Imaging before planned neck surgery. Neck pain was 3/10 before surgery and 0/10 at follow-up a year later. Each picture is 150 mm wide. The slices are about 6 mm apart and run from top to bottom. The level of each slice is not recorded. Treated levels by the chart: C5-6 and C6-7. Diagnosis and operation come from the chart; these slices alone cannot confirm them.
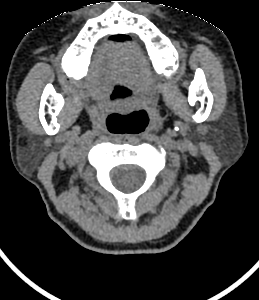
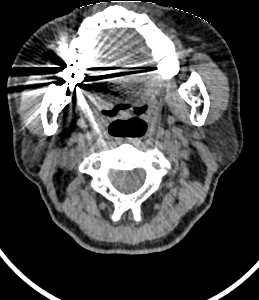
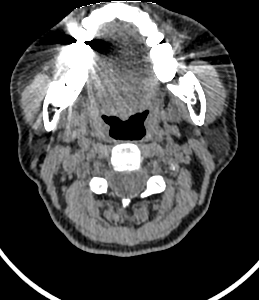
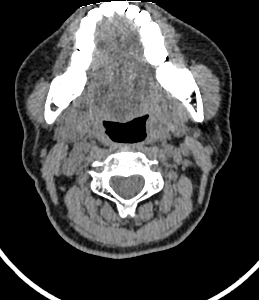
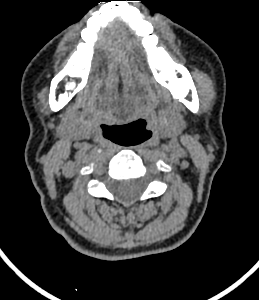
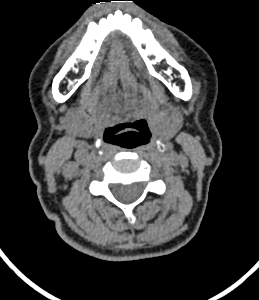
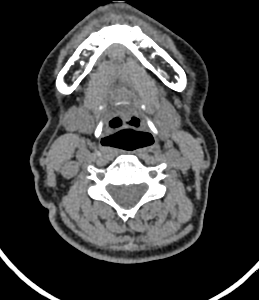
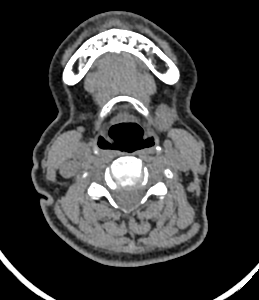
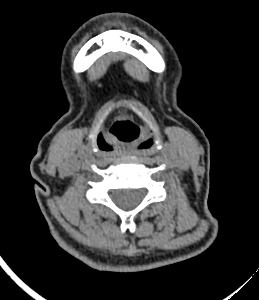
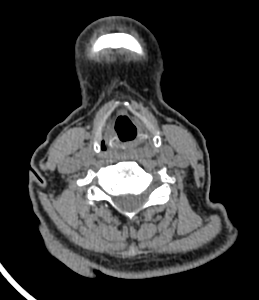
- Transverse CT of the cervical spine.
- Diagnosis: symptomatic cervical spondylosis.
- Treatment: anterior cervical discectomy and fusion.